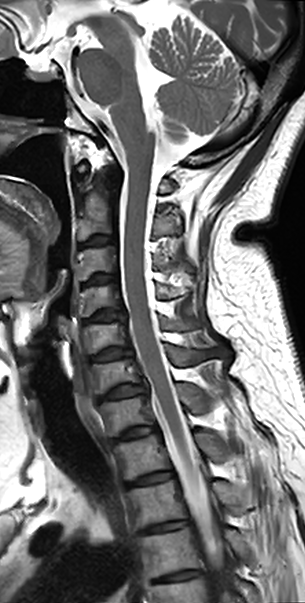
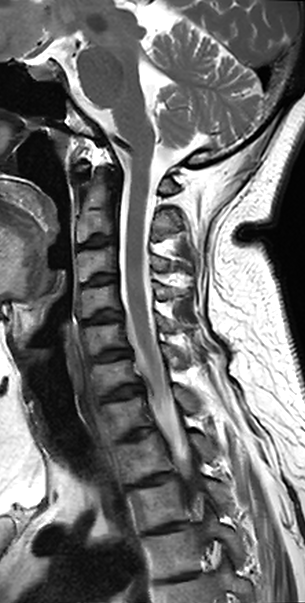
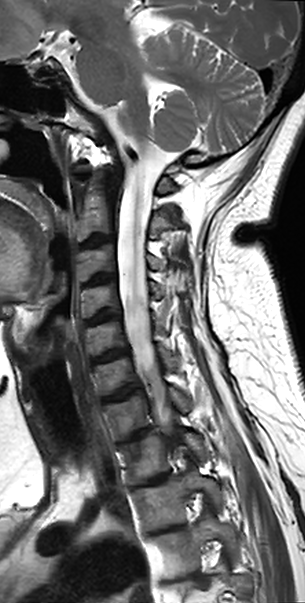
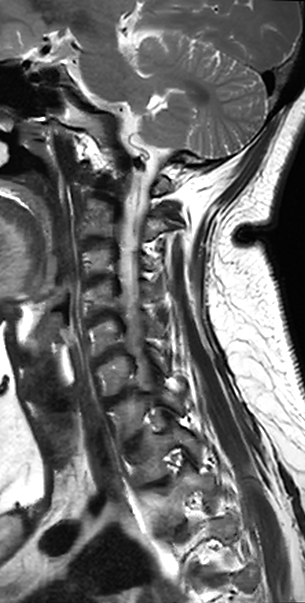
Images 1 to 4: sagittal T2 MRI.
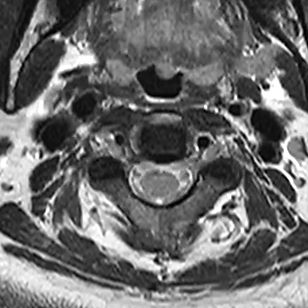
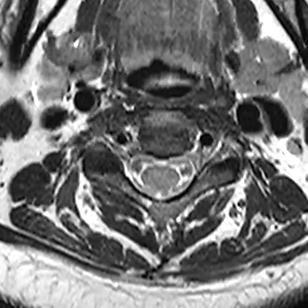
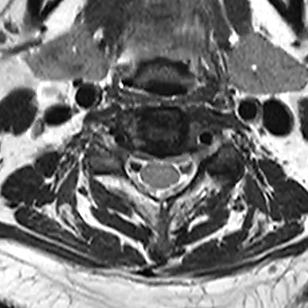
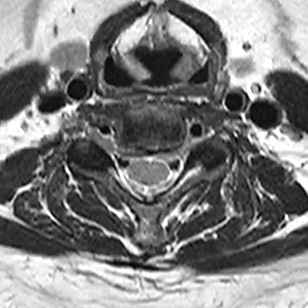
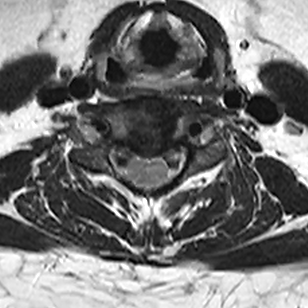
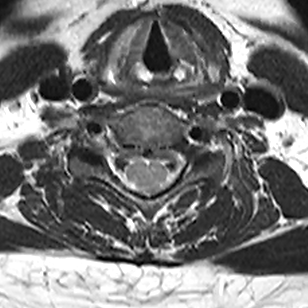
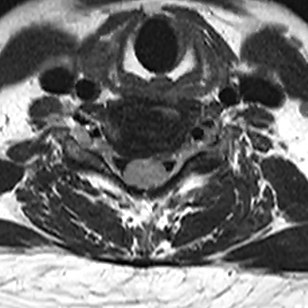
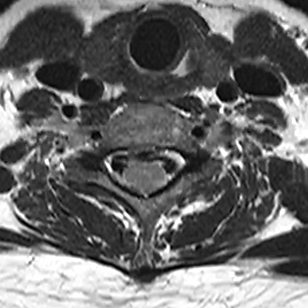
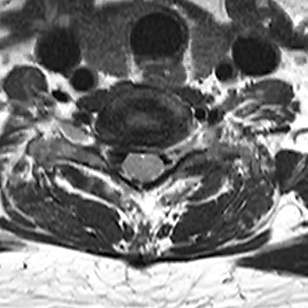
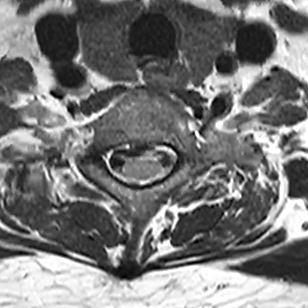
Images 5 to 14: T2-weighted MRI in the axial plane.
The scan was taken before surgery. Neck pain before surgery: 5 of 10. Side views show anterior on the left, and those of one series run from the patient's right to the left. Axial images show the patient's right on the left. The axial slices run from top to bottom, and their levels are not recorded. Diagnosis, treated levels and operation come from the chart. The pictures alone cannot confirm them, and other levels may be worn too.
- The clinical diagnosis was cervical spondylosis.
- The levels chosen for surgery are C5-6 and C6-7.
- The patient went on to ACDF at C5-6 and C6-7.